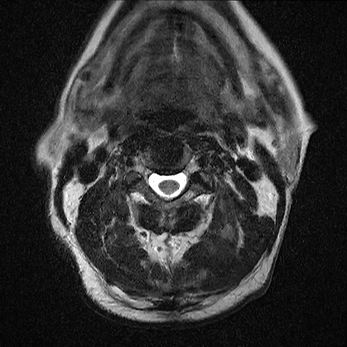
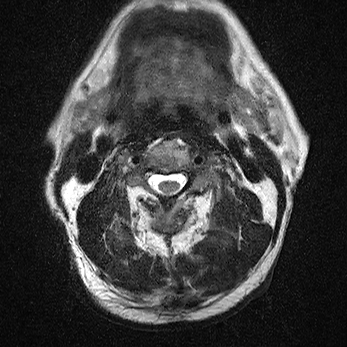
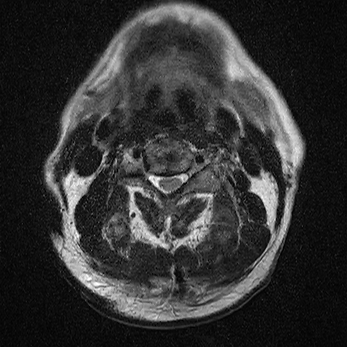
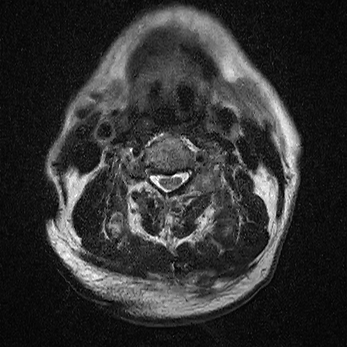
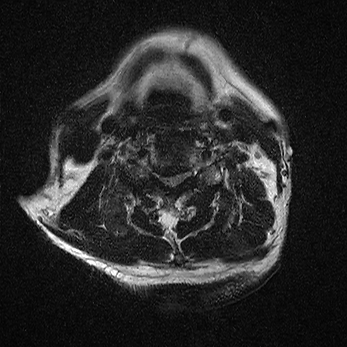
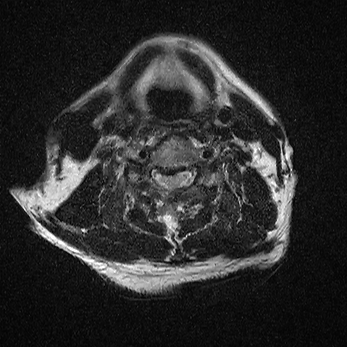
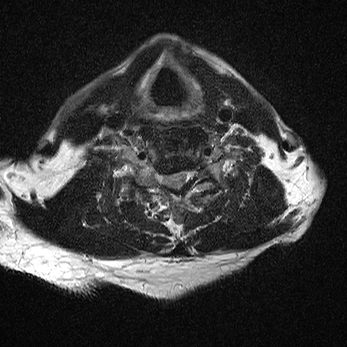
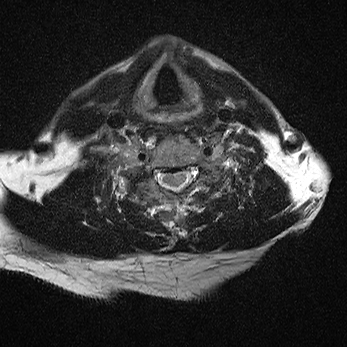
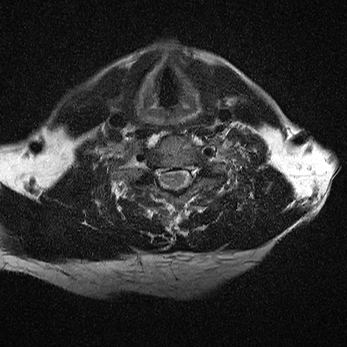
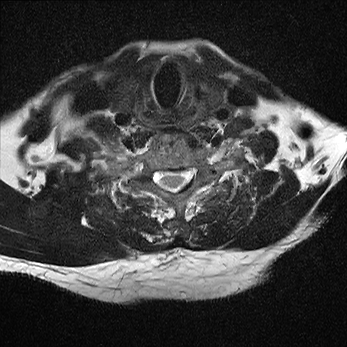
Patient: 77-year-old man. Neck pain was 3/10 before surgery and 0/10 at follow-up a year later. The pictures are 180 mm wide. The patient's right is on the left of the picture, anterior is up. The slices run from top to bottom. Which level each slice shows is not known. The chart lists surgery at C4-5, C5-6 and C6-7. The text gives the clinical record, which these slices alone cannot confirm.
This is an axial T2-weighted MRI of the neck. Clinical diagnosis: mixed cervical spondylotic myelopathy and radiculopathy. Treatment: combined ACDF and ACCF.